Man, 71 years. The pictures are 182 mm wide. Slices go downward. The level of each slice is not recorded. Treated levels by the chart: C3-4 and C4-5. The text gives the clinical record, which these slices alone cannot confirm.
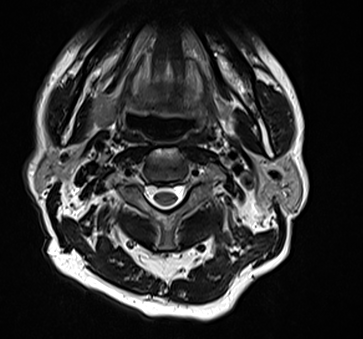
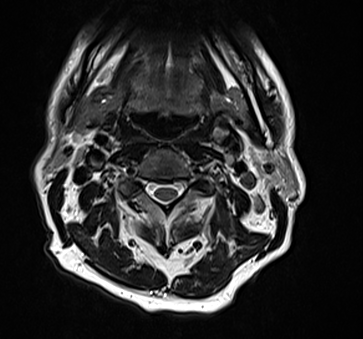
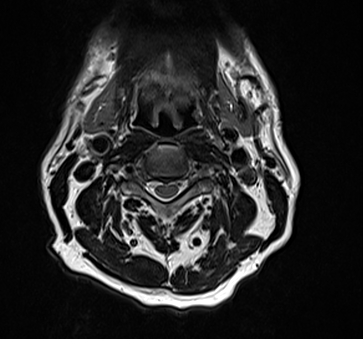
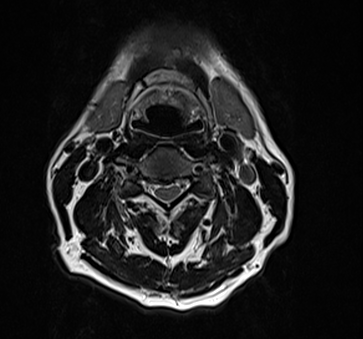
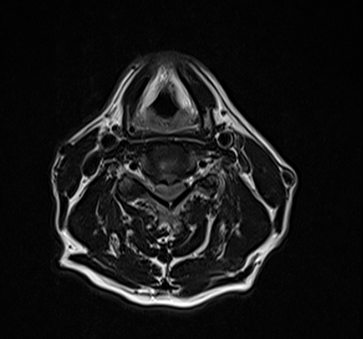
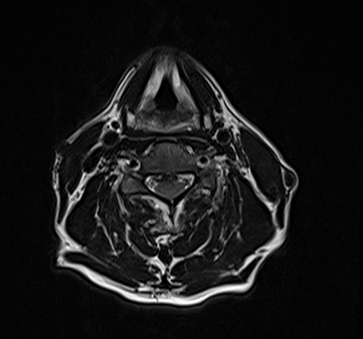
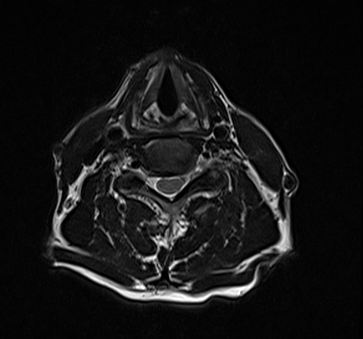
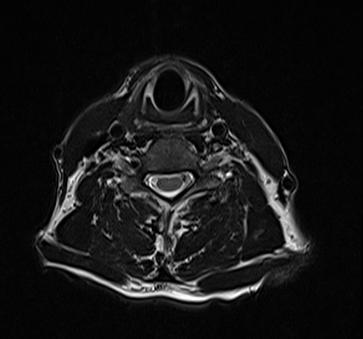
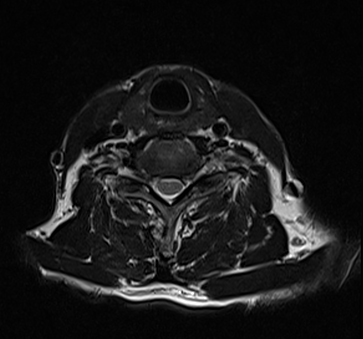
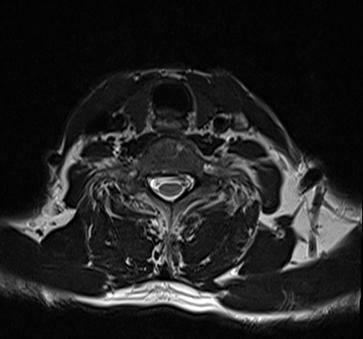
Axial T2-weighted MRI of the cervical spine. The clinical diagnosis was cervical spondylosis. Surgery was anterior cervical discectomy and fusion (ACDF).